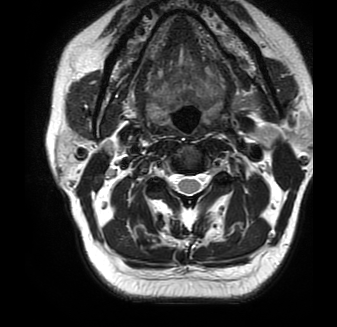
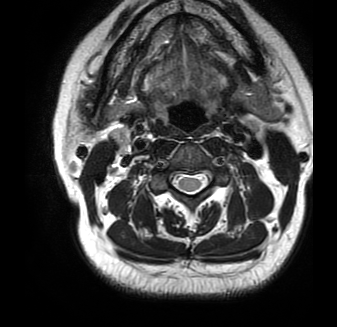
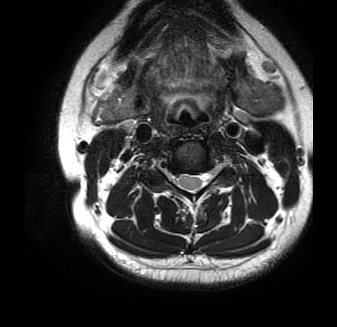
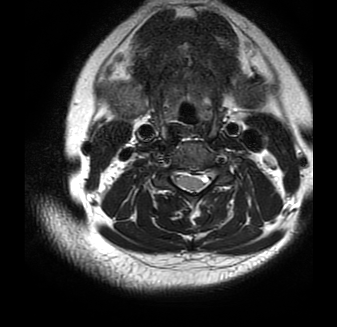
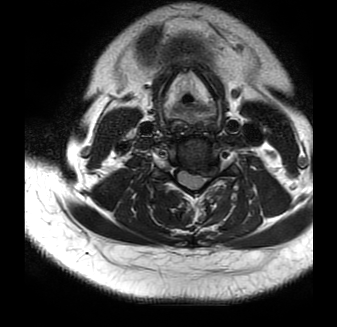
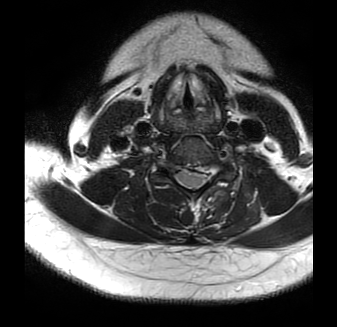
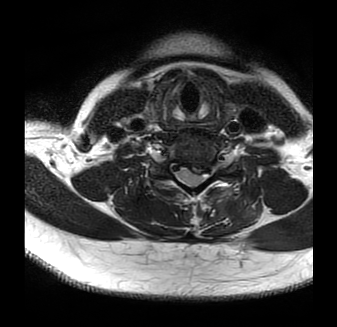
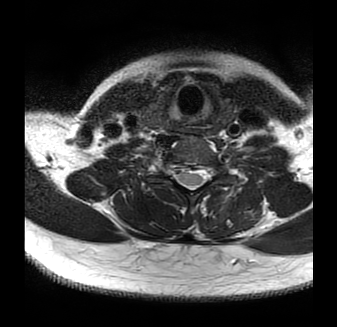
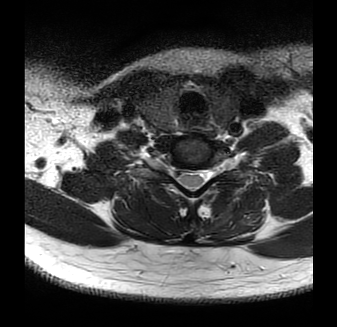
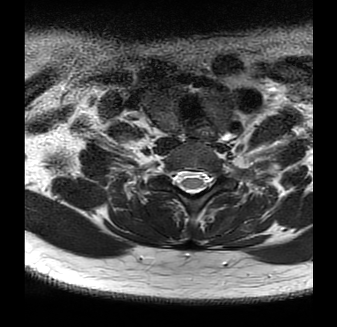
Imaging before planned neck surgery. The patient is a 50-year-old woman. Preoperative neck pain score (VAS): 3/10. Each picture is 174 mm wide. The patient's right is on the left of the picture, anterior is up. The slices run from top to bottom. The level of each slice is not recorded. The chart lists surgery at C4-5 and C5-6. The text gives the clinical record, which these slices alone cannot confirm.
{"study": "axial T2-weighted MRI", "clinical_diagnosis": "cervical spondylosis", "operation": "anterior cervical discectomy and fusion (ACDF)"}